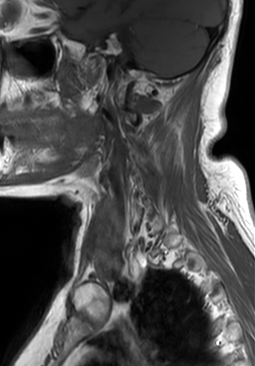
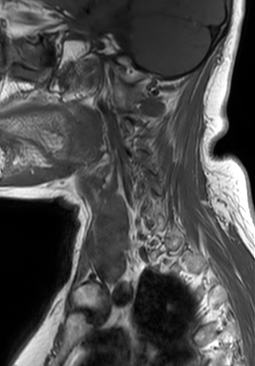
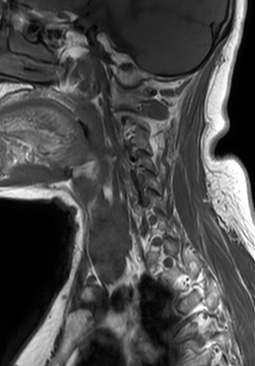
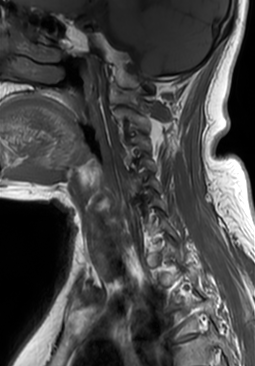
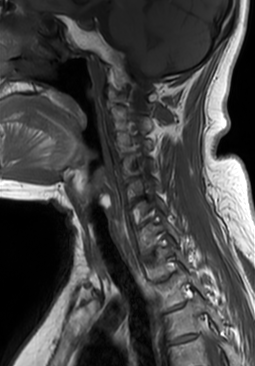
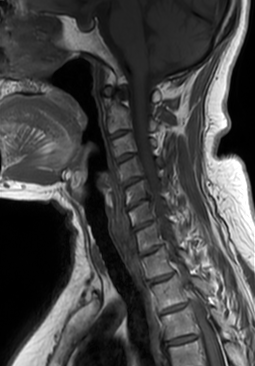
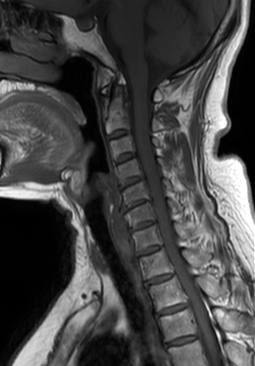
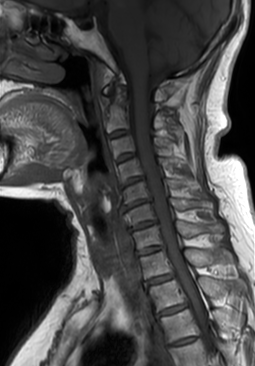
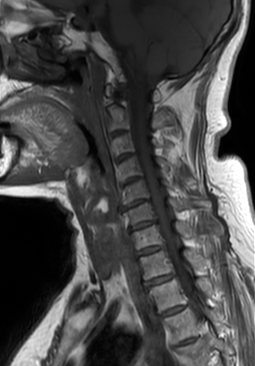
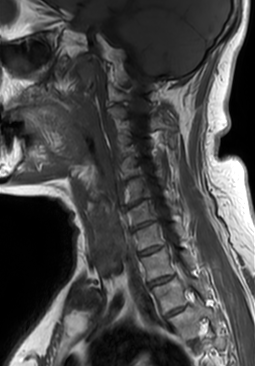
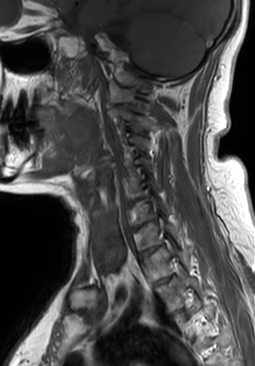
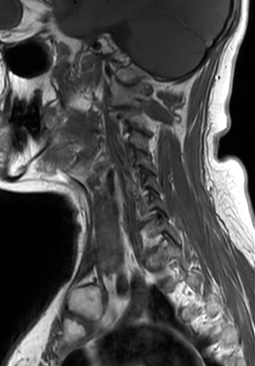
Images 1 to 12: sagittal T1 MRI.
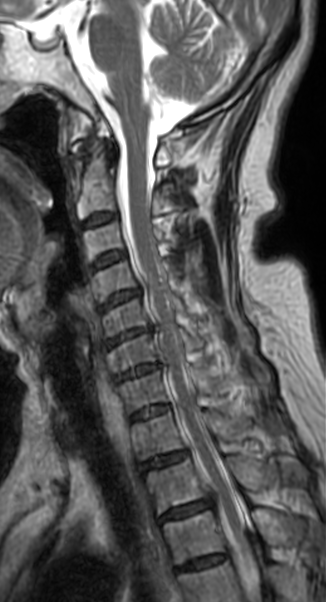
Image 13: sagittal T2-weighted MRI.
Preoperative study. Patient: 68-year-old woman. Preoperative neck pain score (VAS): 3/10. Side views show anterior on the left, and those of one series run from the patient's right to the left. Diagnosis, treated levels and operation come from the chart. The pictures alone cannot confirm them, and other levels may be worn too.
- Diagnosis: symptomatic cervical spondylosis.
- The levels chosen for surgery are C5/C6 and C6/C7.
- Treatment: anterior discectomy and fusion, C5/C6 and C6/C7.